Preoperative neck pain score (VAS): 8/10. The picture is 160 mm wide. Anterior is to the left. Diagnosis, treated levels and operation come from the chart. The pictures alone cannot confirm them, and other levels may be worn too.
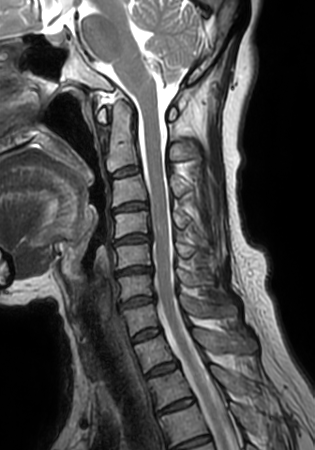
This is a sagittal T2 MRI of the neck. The clinical diagnosis was symptomatic cervical spondylosis. The treated level is C4-C5.